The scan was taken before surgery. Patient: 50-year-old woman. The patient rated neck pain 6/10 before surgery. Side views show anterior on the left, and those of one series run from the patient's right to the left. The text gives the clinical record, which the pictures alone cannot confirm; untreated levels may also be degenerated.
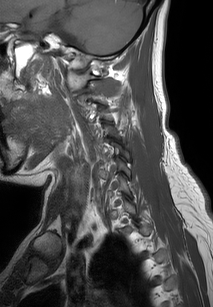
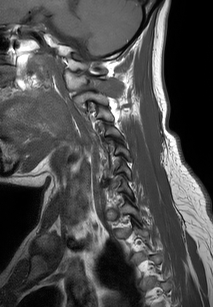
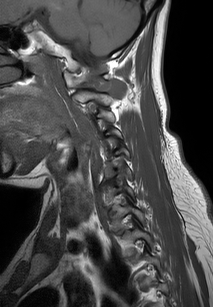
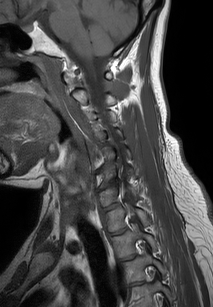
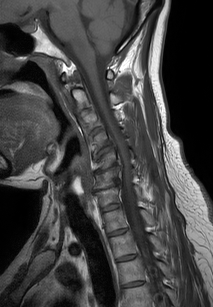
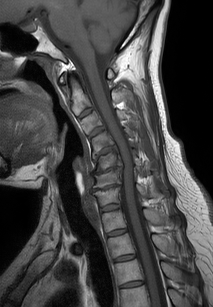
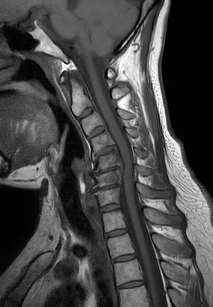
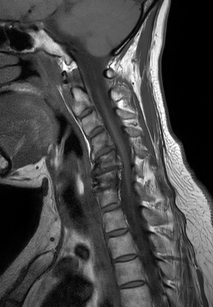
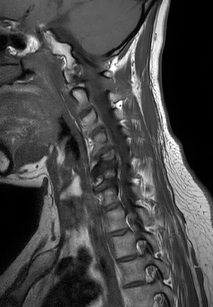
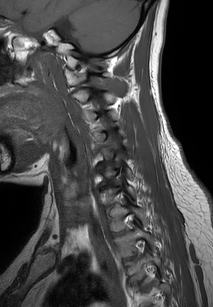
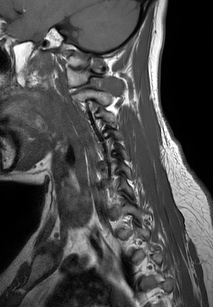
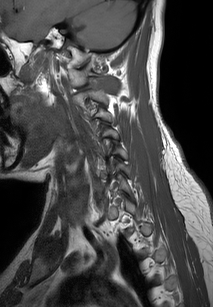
Images 1 to 12: T1-weighted MRI in the sagittal plane.
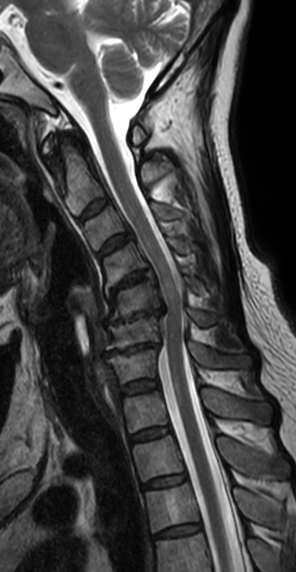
Image 13: sagittal T2-weighted MRI.
- The patient has spondylosis of the cervical spine.
- Surgery treated C4-5 and C5-6.
- The patient went on to anterior corpectomy and fusion of C5, which treats C4-5 and C5-6.